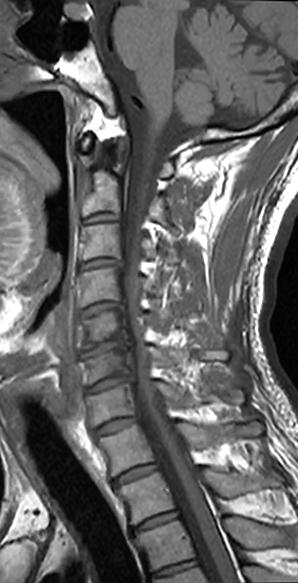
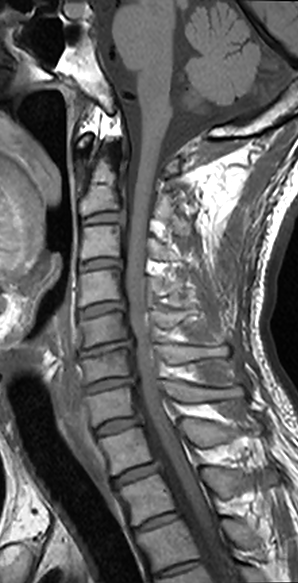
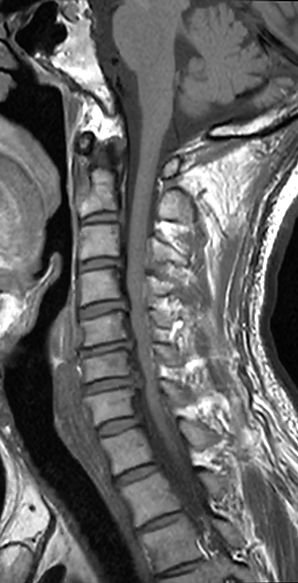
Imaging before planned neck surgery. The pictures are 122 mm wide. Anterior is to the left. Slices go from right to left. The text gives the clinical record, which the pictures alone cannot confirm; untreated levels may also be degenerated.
This is a sagittal T1-weighted MRI of the neck. The clinical diagnosis was cervical spondylosis. The treated levels are C4-C5, C5-C6 and C6-C7.